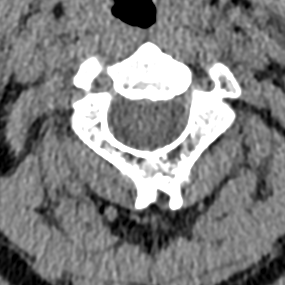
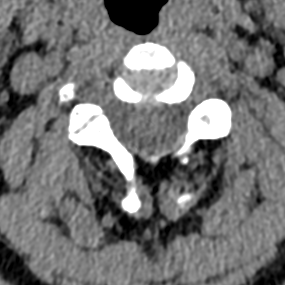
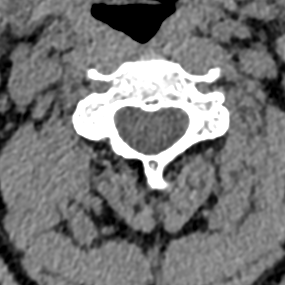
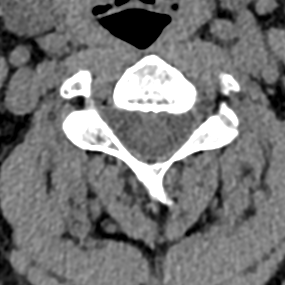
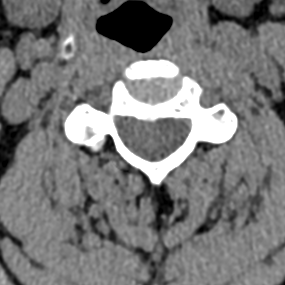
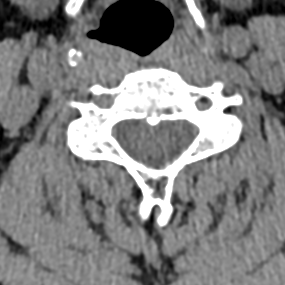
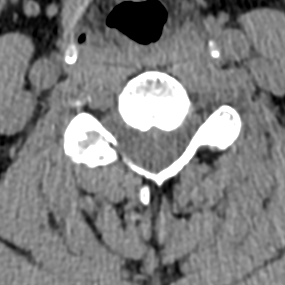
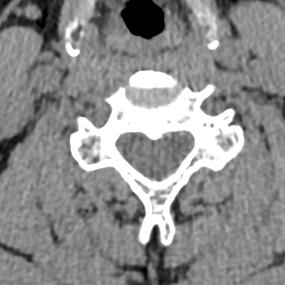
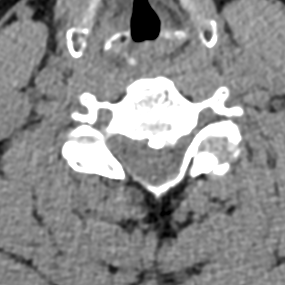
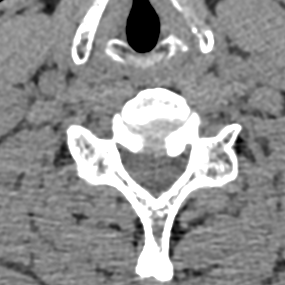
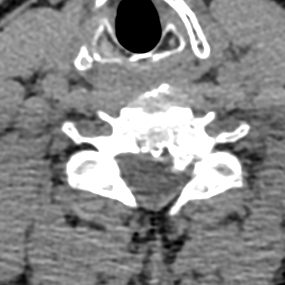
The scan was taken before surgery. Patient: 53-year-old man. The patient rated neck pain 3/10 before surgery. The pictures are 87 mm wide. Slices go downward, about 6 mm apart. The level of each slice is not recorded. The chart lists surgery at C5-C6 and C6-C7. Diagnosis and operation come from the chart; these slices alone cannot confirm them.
This is an axial CT in a soft-tissue window of the neck. Diagnosis: spondylosis of the cervical spine. Surgery was ACDF.